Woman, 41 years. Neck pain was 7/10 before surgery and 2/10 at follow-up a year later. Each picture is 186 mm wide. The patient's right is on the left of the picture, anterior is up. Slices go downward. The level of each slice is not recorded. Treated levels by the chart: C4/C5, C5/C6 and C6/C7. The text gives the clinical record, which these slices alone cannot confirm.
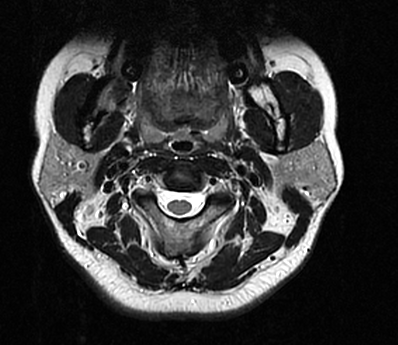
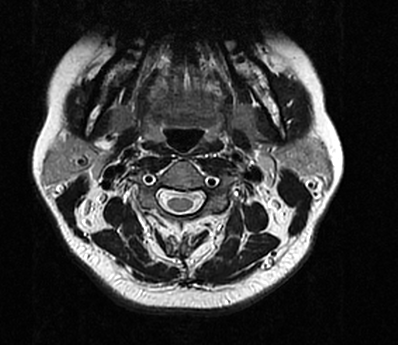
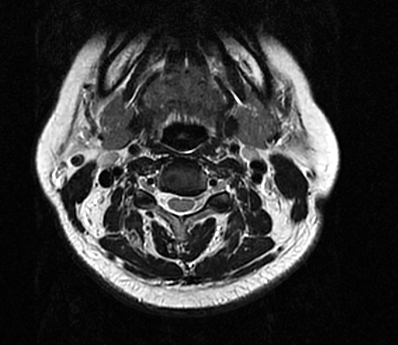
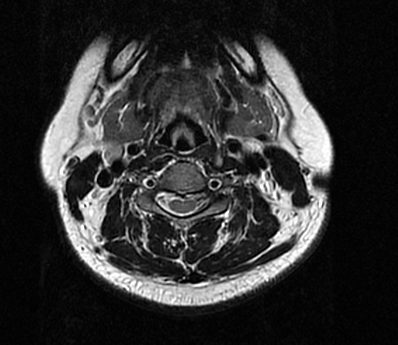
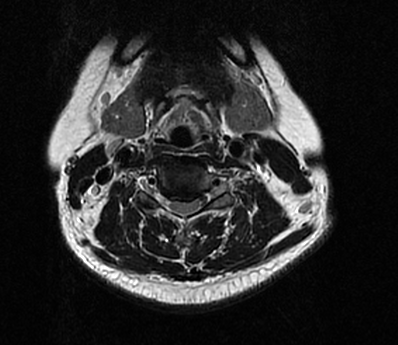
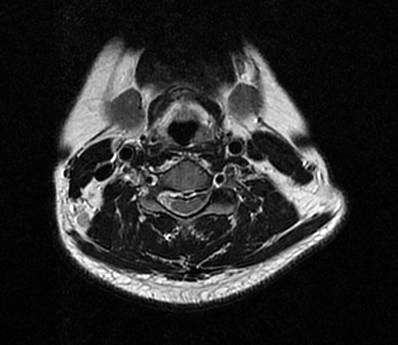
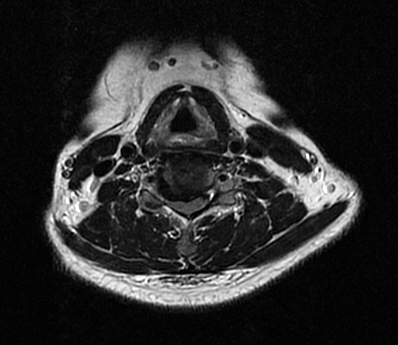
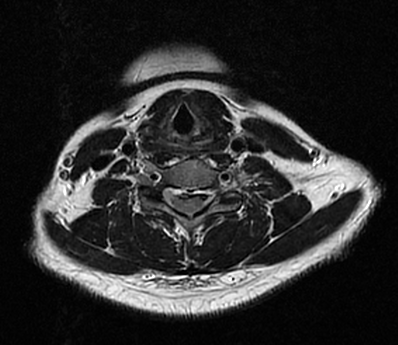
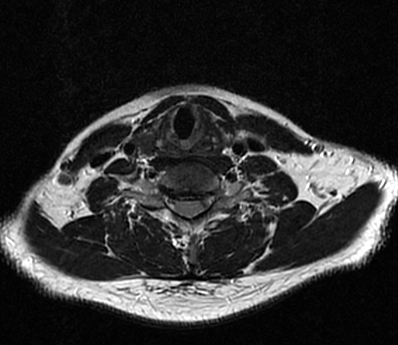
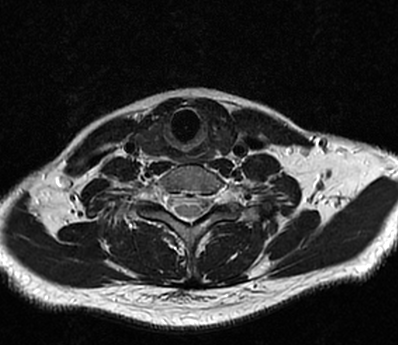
Cervical spine, axial T2-weighted MRI. The patient has cervical spondylosis. Surgery was combined ACDF and ACCF.